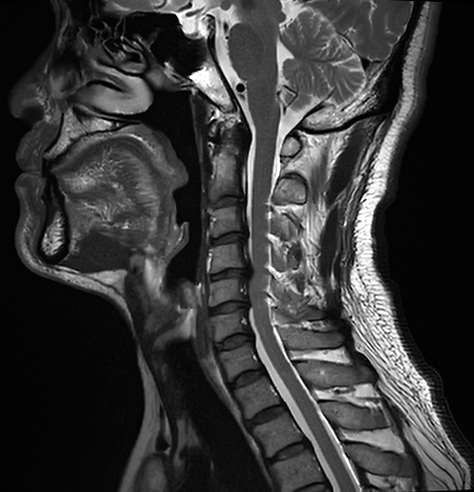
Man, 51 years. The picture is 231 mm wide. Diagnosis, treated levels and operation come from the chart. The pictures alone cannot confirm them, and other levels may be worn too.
- Cervical spine, sagittal T2-weighted MRI.
- The clinical diagnosis was cervical spondylosis.
- Surgery treated C4-5 and C5-6.